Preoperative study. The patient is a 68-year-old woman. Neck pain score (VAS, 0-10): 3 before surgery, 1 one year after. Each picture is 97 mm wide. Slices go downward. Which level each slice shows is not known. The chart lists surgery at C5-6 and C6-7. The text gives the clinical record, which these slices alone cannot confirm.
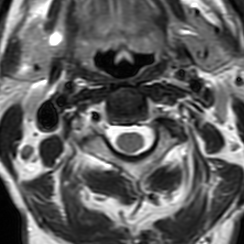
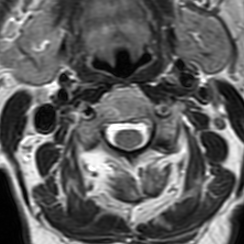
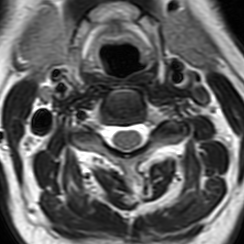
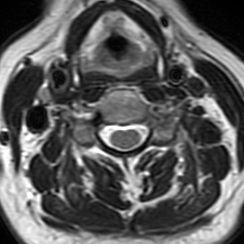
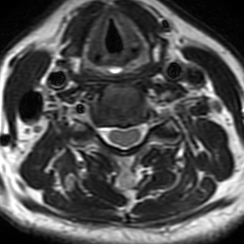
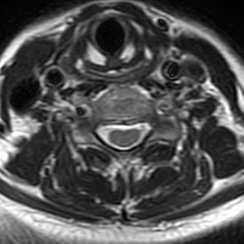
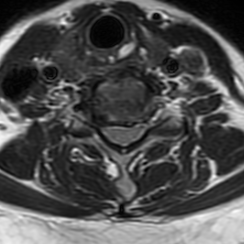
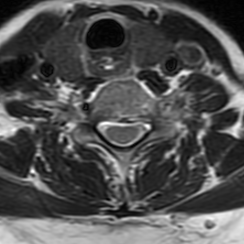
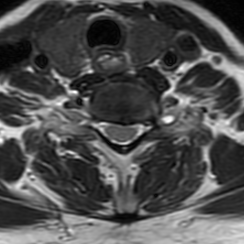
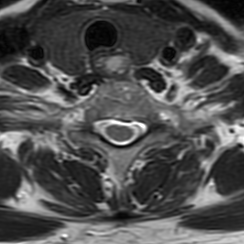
- Cervical spine, transverse T2 MRI.
- Diagnosis: cervical spondylosis.